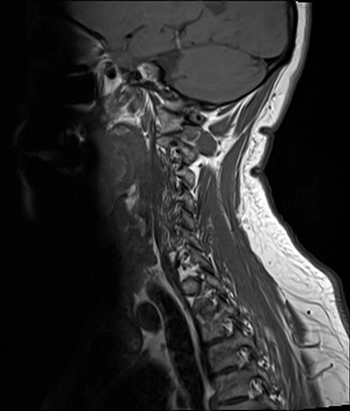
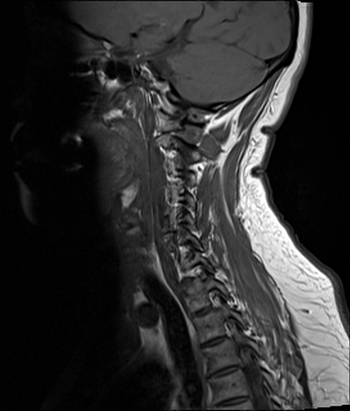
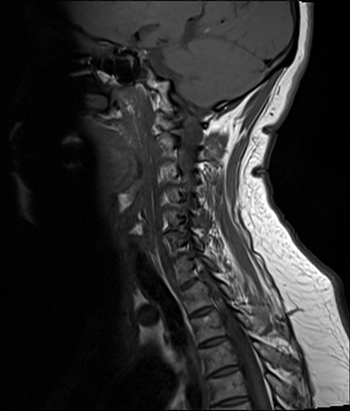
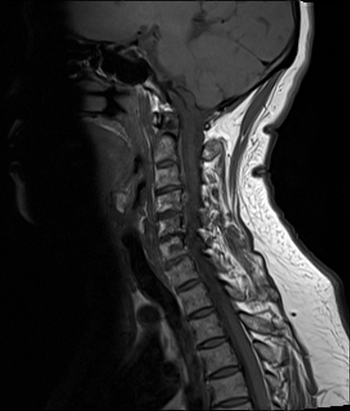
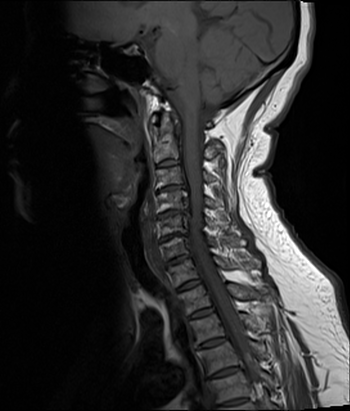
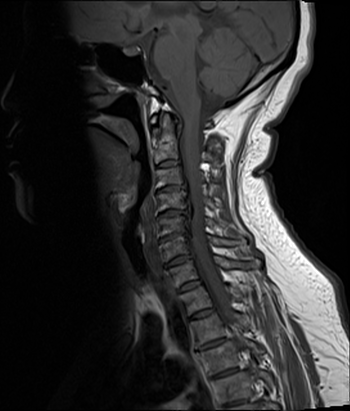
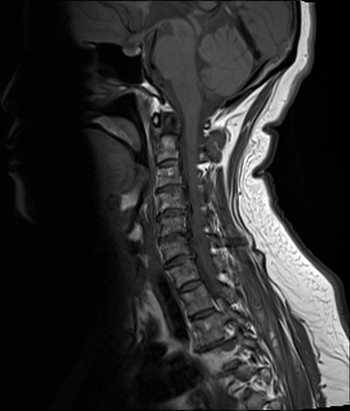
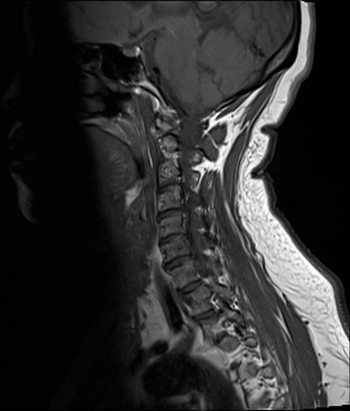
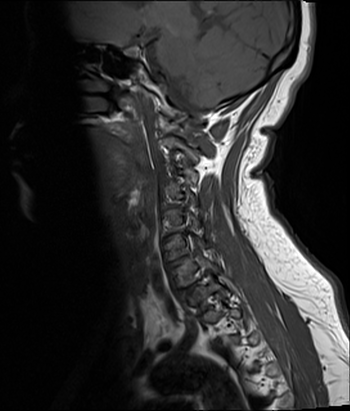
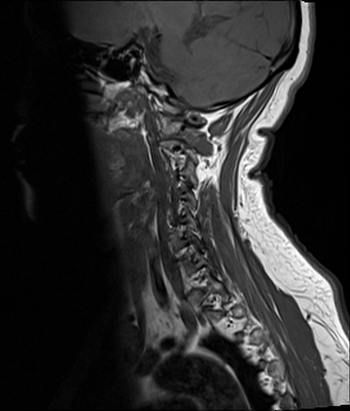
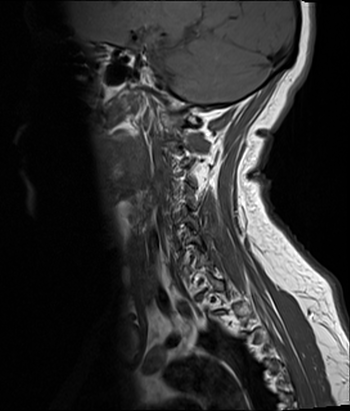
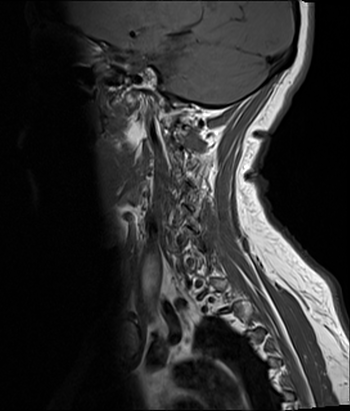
Images 1 to 12: sagittal T1-weighted MRI.
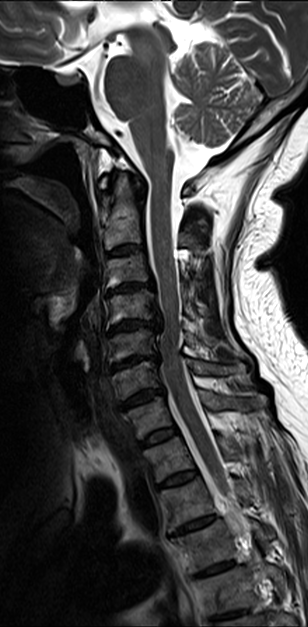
Image 13: sagittal T2 MRI.
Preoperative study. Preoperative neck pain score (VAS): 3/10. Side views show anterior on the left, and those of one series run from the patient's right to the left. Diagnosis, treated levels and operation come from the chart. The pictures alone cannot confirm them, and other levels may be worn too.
The clinical diagnosis was cervical spondylosis. Two disc levels were treated: C4-5 and C5-6. The patient went on to anterior corpectomy and fusion of C5, which treats C4-5 and C5-6.